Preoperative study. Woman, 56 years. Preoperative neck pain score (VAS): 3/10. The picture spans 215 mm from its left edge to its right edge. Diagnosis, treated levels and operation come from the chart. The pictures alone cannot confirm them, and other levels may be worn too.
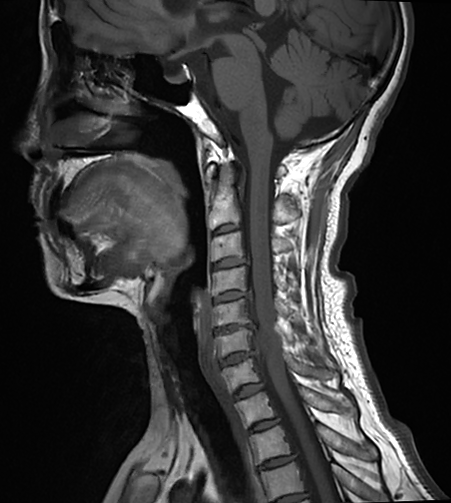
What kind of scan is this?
Cervical spine, T1-weighted MRI in the sagittal plane.
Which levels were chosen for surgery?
C5/C6 and C6/C7.
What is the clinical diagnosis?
Symptomatic cervical spondylosis.
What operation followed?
Surgery was anterior cervical discectomy and fusion (ACDF) at C5/C6 and C6/C7.